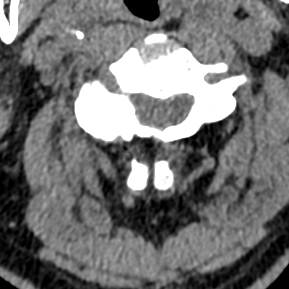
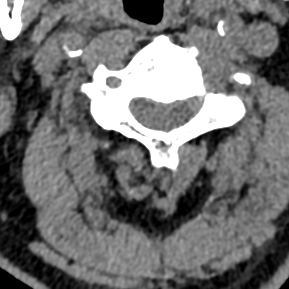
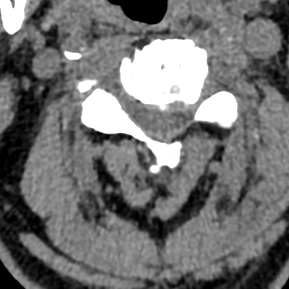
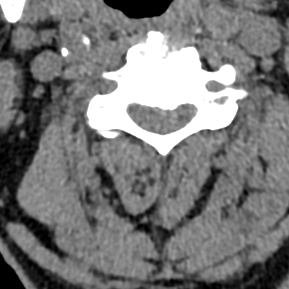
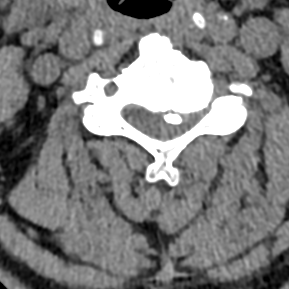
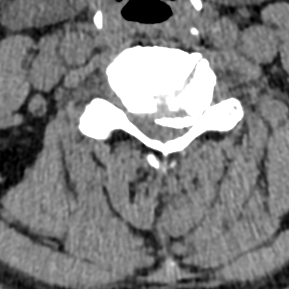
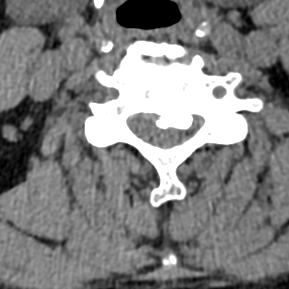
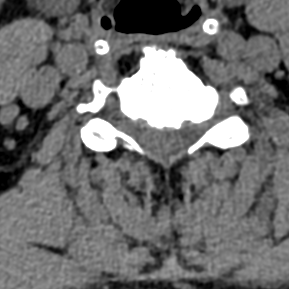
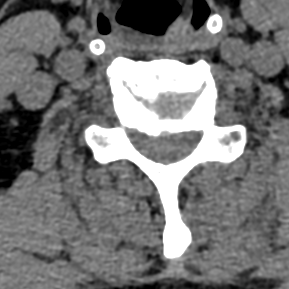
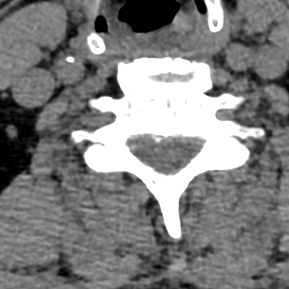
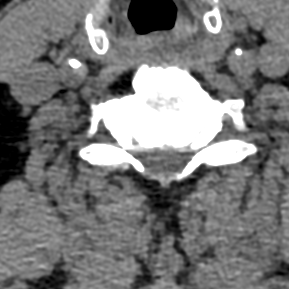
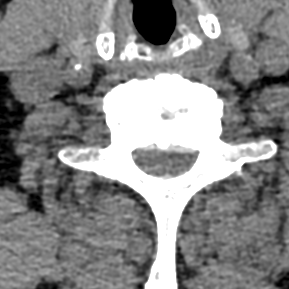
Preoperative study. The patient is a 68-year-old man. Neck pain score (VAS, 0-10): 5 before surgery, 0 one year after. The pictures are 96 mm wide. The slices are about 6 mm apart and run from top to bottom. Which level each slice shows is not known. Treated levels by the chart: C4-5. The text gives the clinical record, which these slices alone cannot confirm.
- Axial CT in a soft-tissue window of the cervical spine.
- The clinical diagnosis was mixed cervical spondylotic myelopathy and radiculopathy.
- Surgery was anterior cervical corpectomy and fusion.